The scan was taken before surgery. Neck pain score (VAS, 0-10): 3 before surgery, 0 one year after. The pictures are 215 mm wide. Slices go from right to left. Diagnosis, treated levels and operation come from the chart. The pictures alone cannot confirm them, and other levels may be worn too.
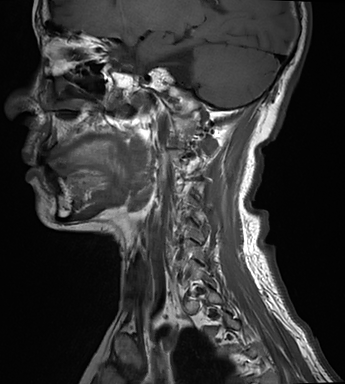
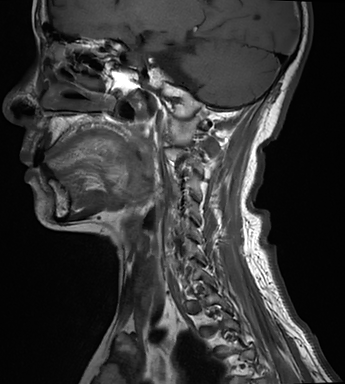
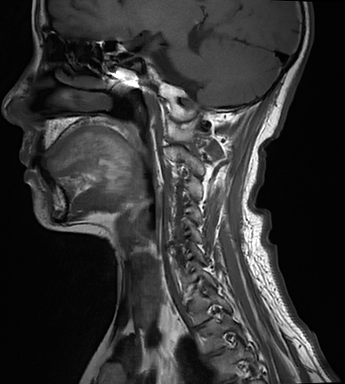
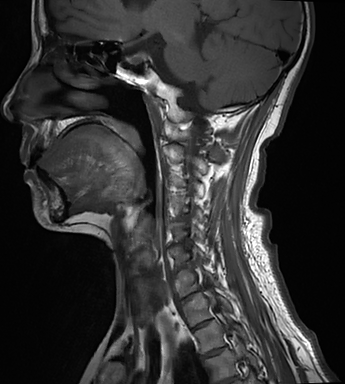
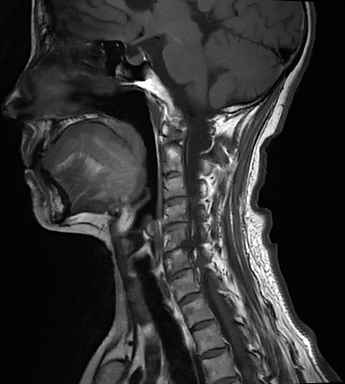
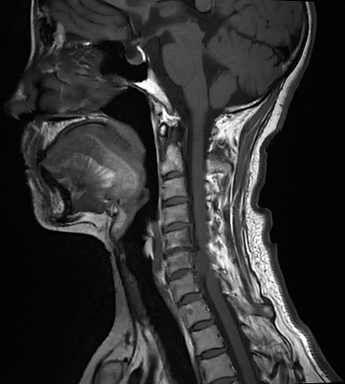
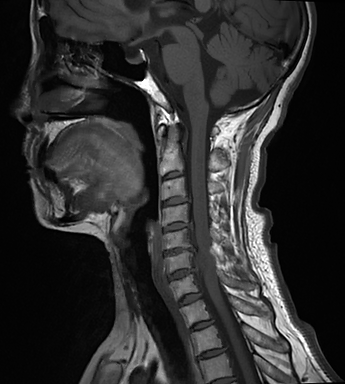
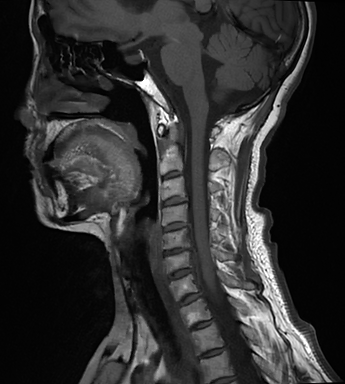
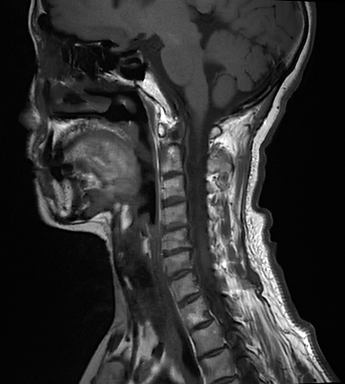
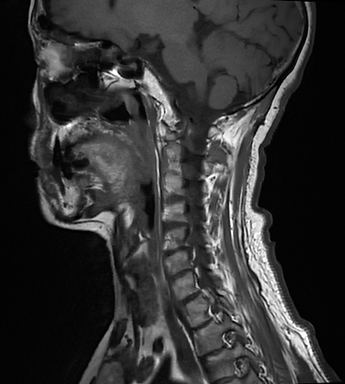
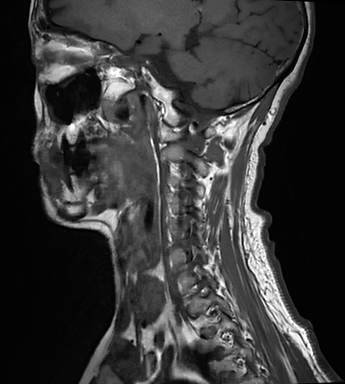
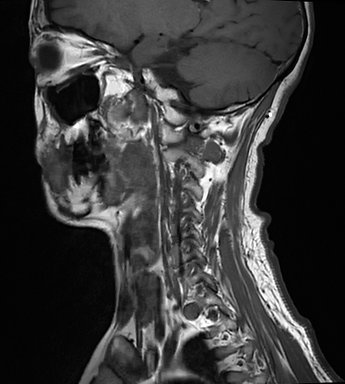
- Sagittal T1-weighted MRI of the cervical spine.
- The clinical diagnosis was spondylosis of the cervical spine.
- Two disc levels were treated: C5-C6 and C6-C7.
- The patient went on to anterior cervical discectomy and fusion at C5-C6 and C6-C7.